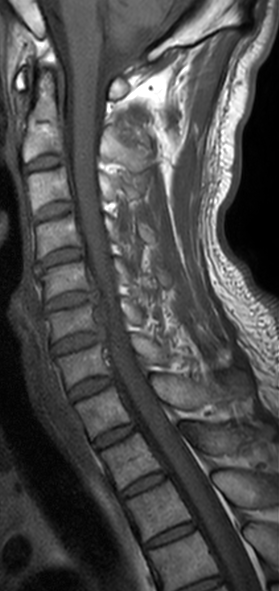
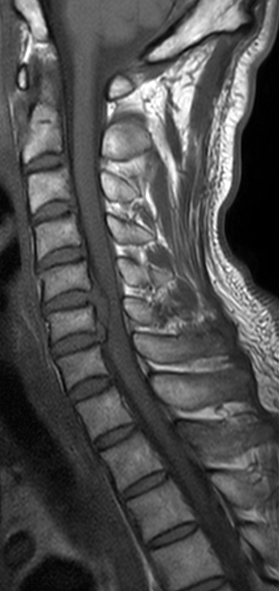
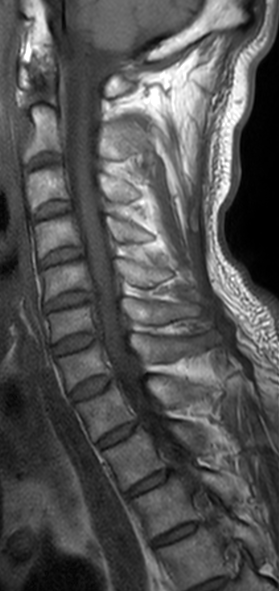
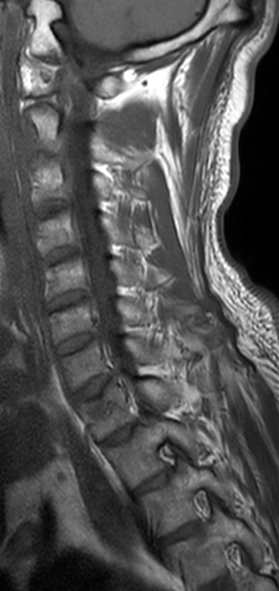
Images 1 to 4: sagittal T1-weighted MRI.
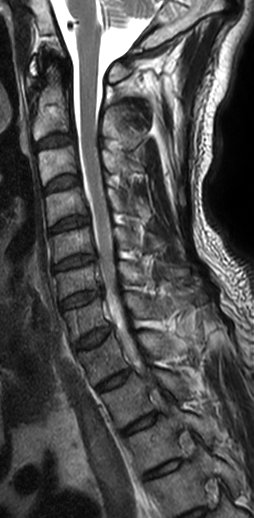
Image 5: sagittal T2-weighted MRI.
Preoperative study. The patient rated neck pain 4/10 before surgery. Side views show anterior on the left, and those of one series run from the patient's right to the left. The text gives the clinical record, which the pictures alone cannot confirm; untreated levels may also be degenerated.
- The clinical diagnosis was symptomatic cervical spondylosis.
- The treated levels are C5-C6 and C6-C7.